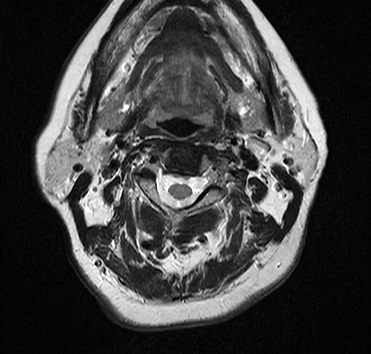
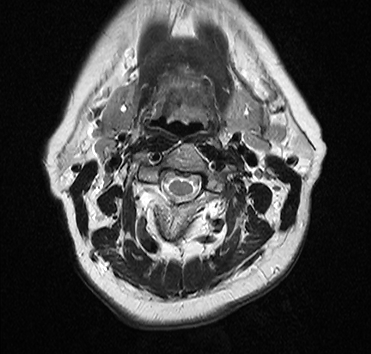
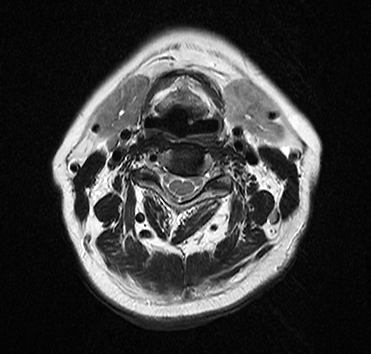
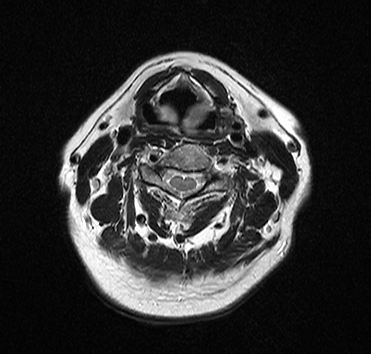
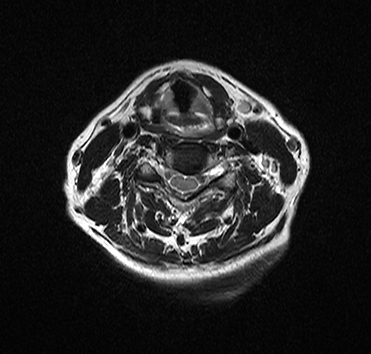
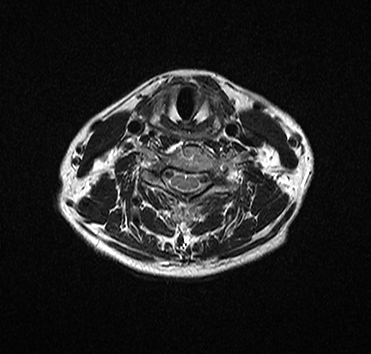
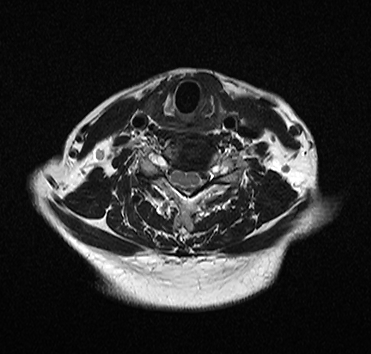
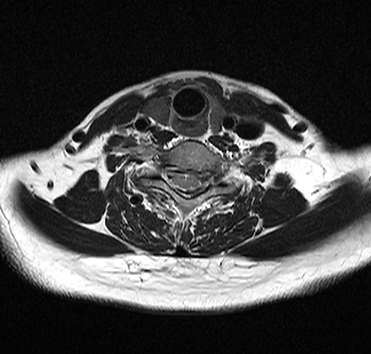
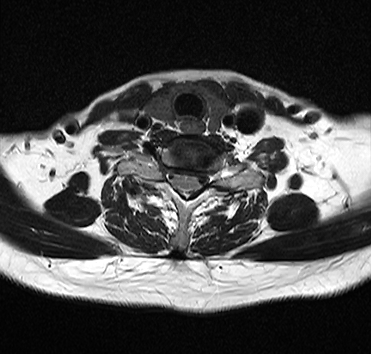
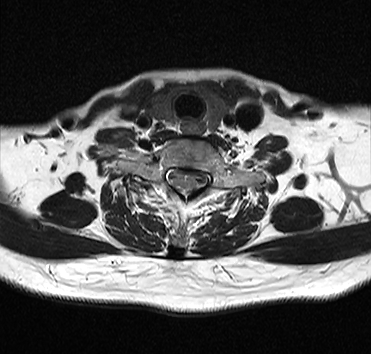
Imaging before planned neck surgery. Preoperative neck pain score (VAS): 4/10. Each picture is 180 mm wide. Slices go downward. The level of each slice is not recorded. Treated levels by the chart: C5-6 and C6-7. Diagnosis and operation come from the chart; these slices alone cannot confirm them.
{"study": "T2-weighted MRI in the axial plane", "clinical_diagnosis": "spondylosis of the cervical spine", "operation": "anterior cervical discectomy and fusion"}